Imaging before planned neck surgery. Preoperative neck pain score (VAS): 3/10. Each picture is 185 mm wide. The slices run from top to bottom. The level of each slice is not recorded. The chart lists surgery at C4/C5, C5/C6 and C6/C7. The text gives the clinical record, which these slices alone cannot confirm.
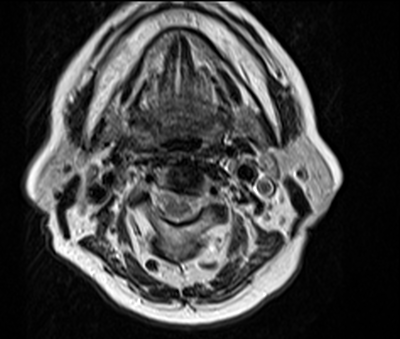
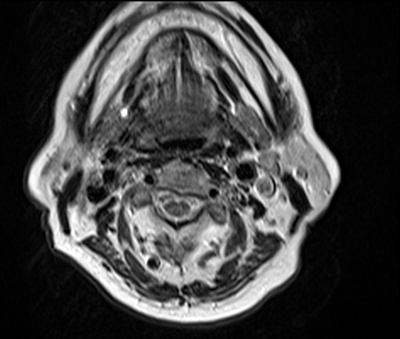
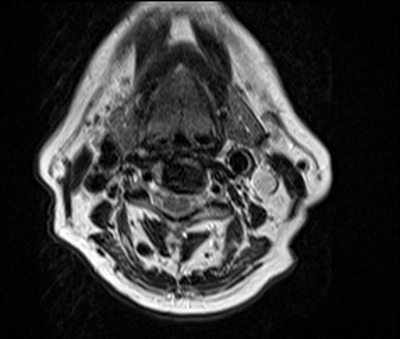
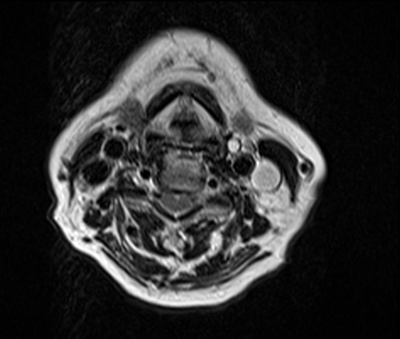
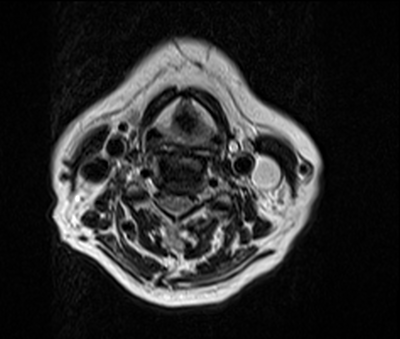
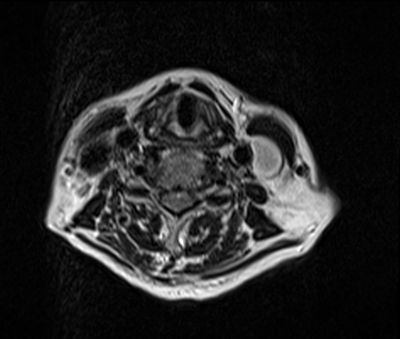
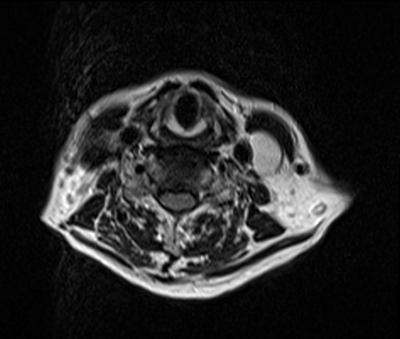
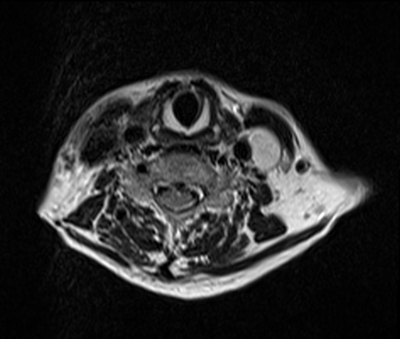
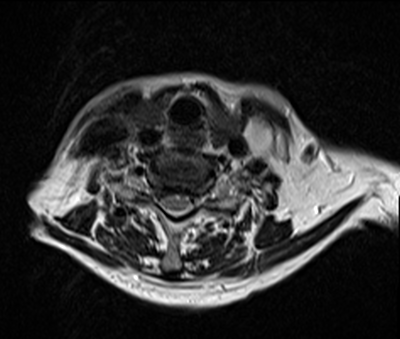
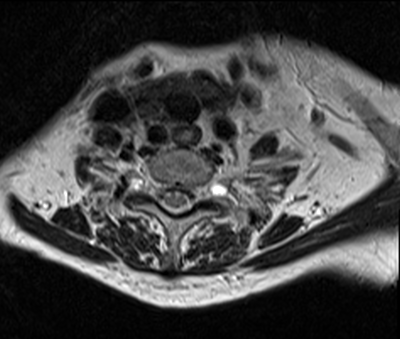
Study: T2-weighted MRI in the axial plane of the cervical spine.
Diagnosis: symptomatic cervical spondylosis. Surgery was ACDF.